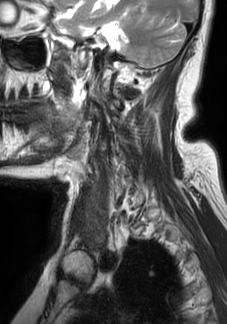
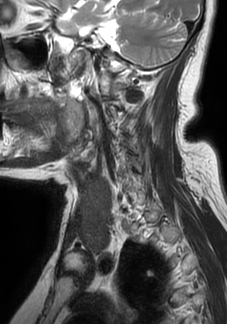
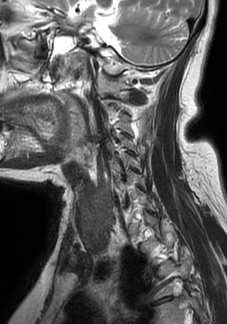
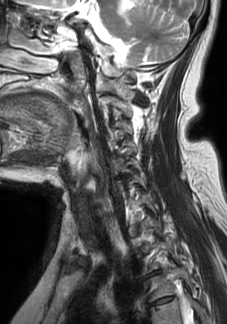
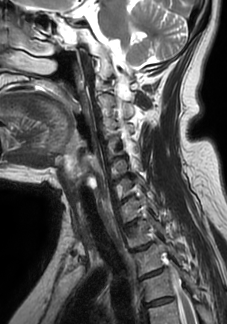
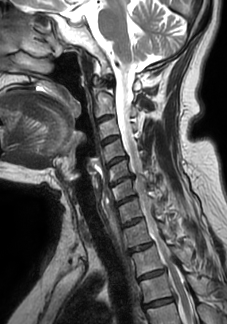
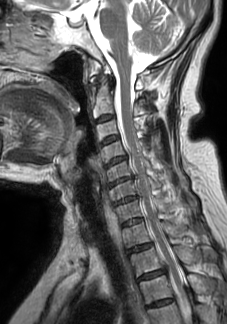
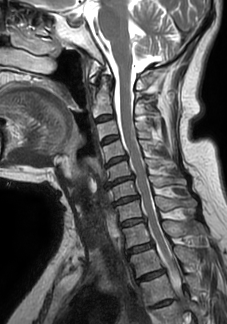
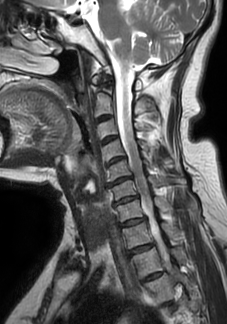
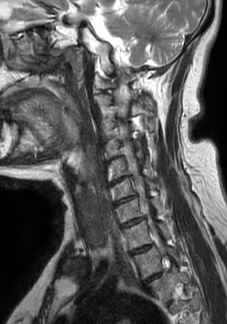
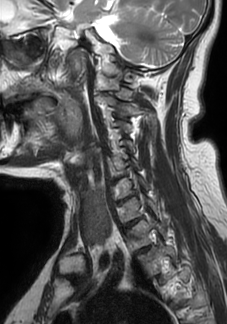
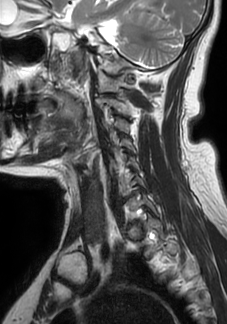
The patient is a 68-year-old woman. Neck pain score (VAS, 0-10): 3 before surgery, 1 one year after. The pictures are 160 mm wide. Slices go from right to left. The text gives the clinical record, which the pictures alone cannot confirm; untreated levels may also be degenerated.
Cervical spine, sagittal T2-weighted MRI. Diagnosis: spondylosis of the cervical spine. Two disc levels were treated: C5/C6 and C6/C7. The patient went on to anterior cervical discectomy and fusion (ACDF) at C5/C6 and C6/C7.